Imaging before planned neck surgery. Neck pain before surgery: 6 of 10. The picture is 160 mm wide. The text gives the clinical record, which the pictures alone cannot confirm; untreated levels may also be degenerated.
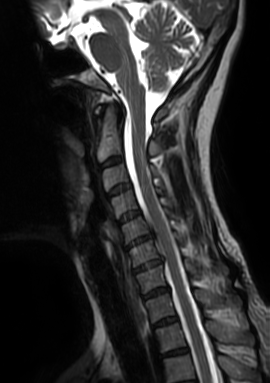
- Cervical spine, T2-weighted MRI in the sagittal plane.
- The patient has spondylosis of the cervical spine.
- Two disc levels were treated: C5/C6 and C6/C7.
- The patient went on to ACDF at C5/C6 and C6/C7.